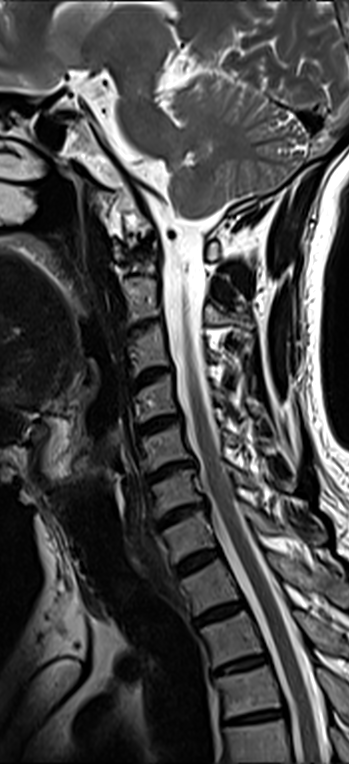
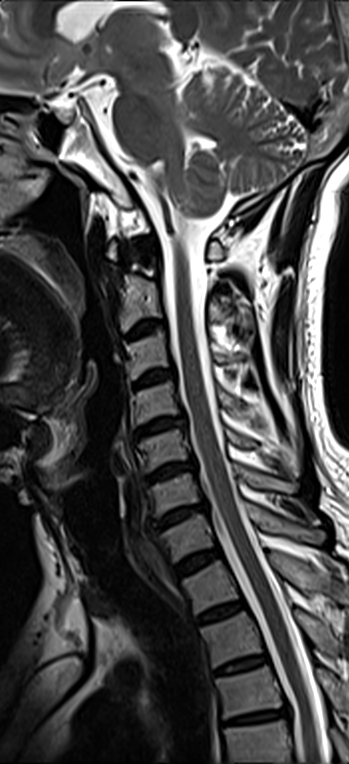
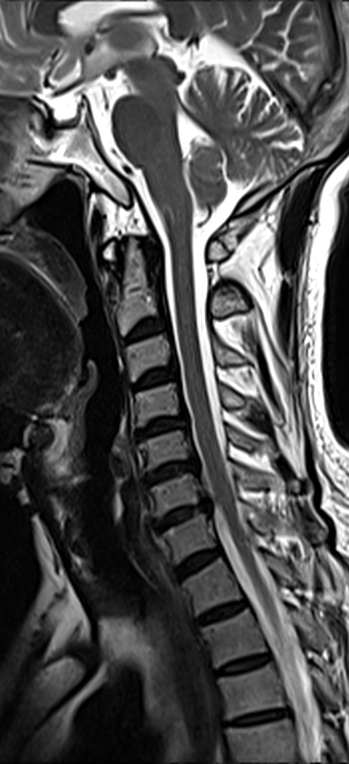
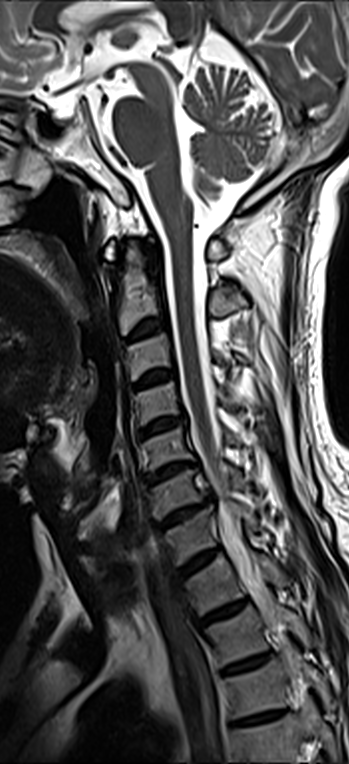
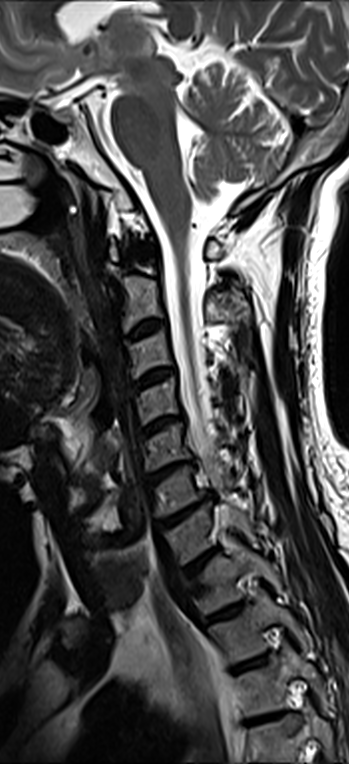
Images 1 to 5: sagittal T2 MRI.
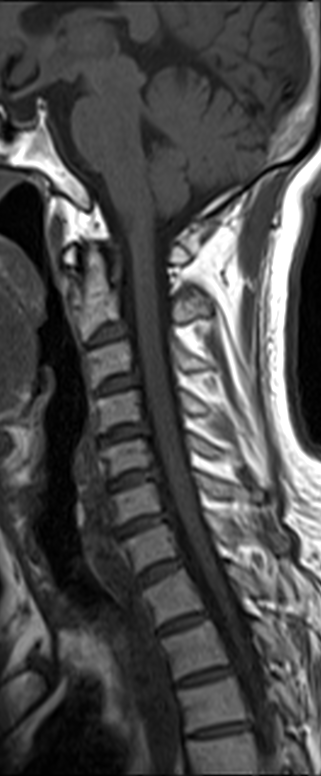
Image 6: T1-weighted MRI in the sagittal plane.
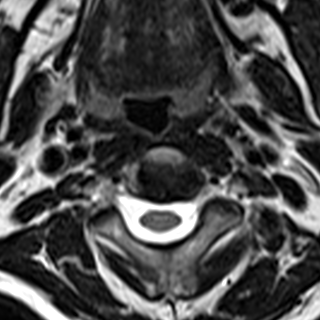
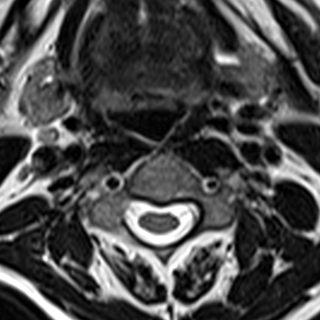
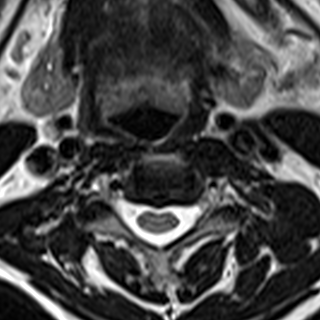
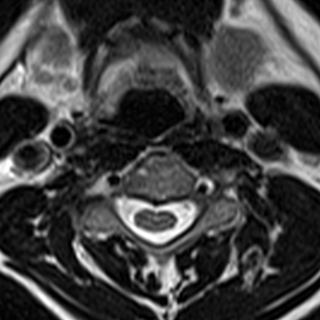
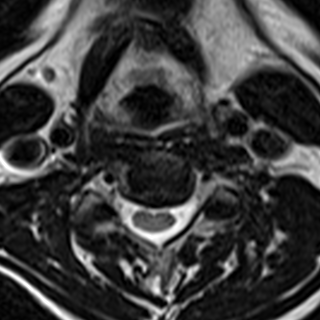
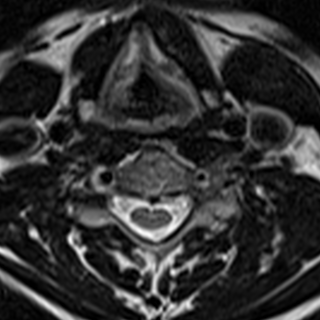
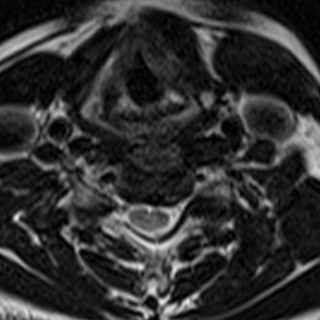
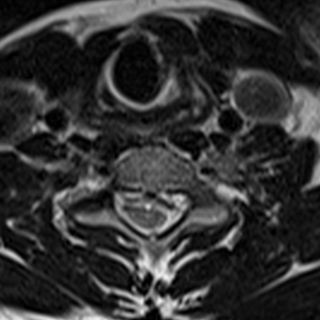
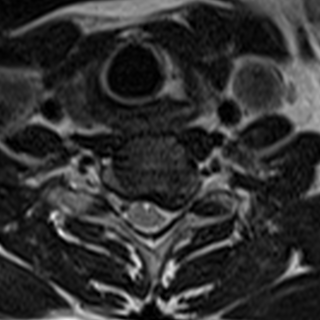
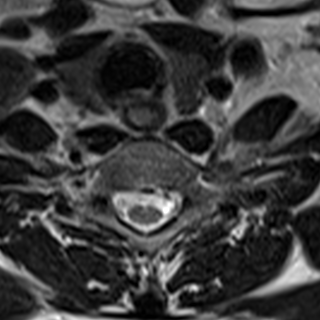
Images 7 to 16: transverse T2 MRI.
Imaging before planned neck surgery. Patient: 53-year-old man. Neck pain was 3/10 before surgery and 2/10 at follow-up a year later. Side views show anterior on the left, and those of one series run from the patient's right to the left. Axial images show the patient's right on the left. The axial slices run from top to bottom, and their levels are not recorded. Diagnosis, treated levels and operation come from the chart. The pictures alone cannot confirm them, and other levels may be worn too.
{"study": "cervical spine", "clinical_diagnosis": "cervical spondylosis", "levels": ["C5-6", "C6-7"], "operation": "ACDF"}